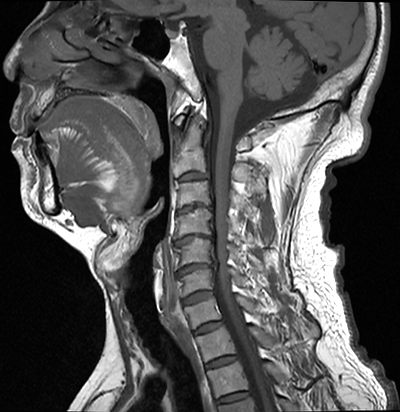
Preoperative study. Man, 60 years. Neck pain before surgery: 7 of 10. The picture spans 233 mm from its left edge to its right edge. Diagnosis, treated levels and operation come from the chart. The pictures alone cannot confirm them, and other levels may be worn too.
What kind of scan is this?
Cervical spine, sagittal T1-weighted MRI.
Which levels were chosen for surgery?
C4-5.
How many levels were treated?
One level.
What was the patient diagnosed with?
Spondylosis of the cervical spine.
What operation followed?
The patient went on to ACDF at C4-5.